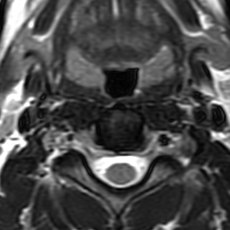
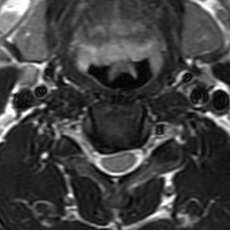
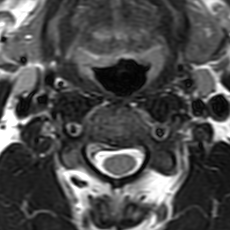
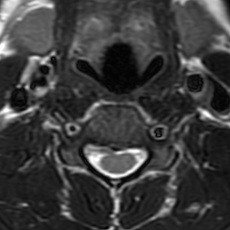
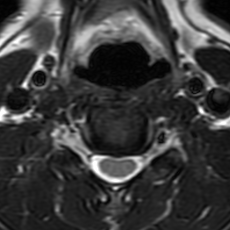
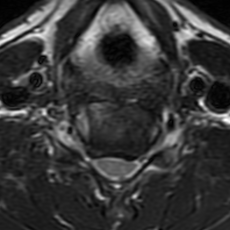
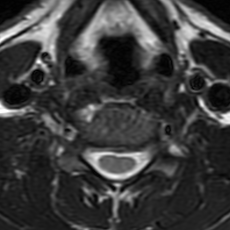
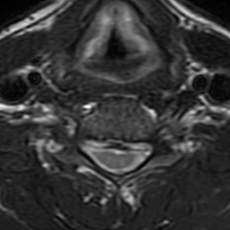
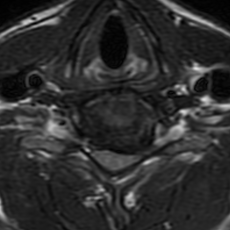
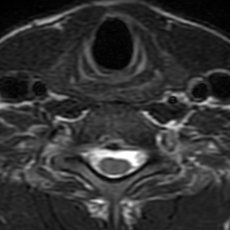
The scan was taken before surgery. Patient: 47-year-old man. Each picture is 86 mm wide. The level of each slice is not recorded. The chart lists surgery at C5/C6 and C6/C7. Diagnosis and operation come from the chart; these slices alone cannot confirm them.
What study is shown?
This is a T2-weighted MRI in the axial plane of the neck.
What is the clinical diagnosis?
Spondylosis of the cervical spine.
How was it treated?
Surgery was anterior cervical discectomy and fusion (ACDF).